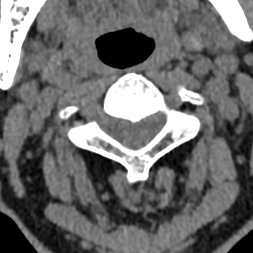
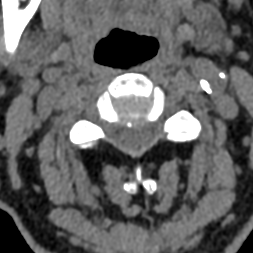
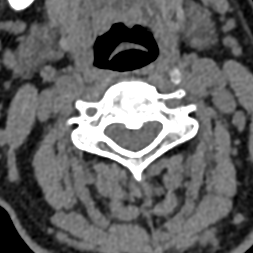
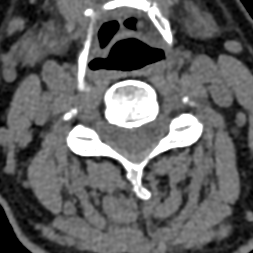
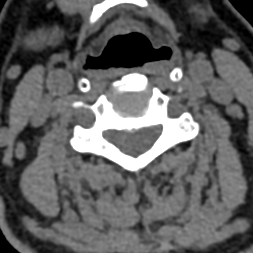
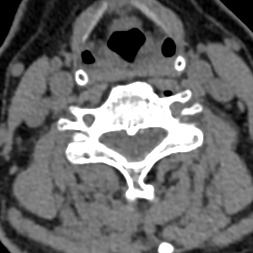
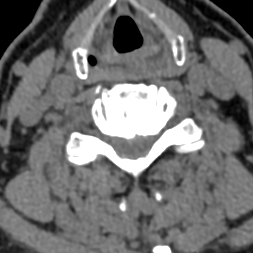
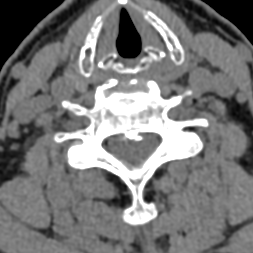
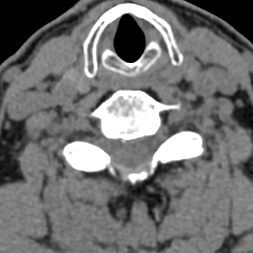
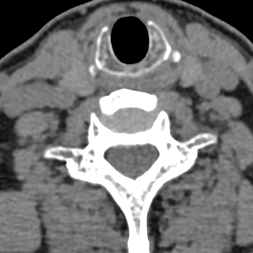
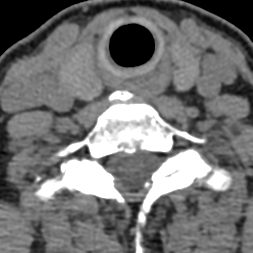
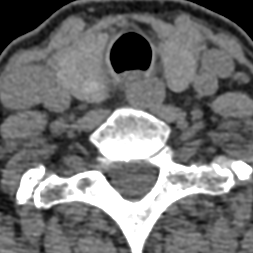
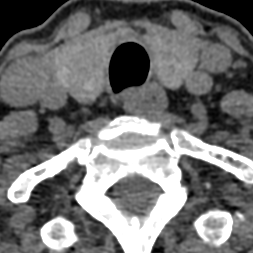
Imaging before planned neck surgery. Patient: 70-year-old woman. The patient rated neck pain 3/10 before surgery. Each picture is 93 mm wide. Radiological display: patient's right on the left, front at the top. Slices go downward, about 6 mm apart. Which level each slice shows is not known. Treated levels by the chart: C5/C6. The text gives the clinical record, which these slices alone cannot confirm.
- Cervical spine, axial CT in a soft-tissue window.
- Clinical diagnosis: spondylosis of the cervical spine.
- Treatment: anterior cervical discectomy and fusion.